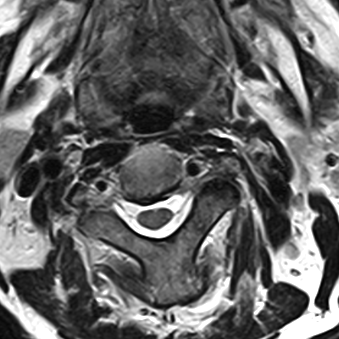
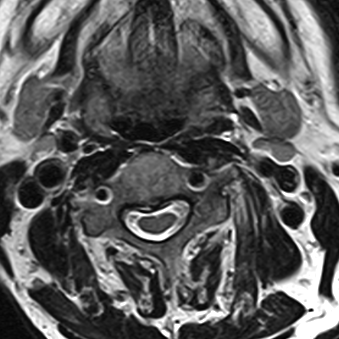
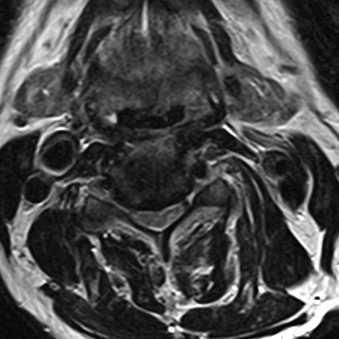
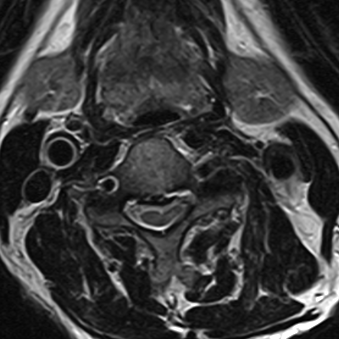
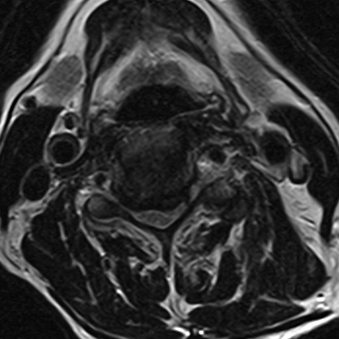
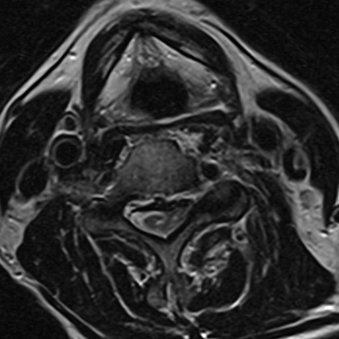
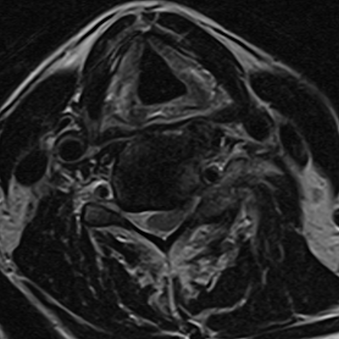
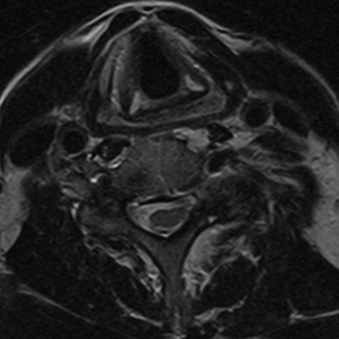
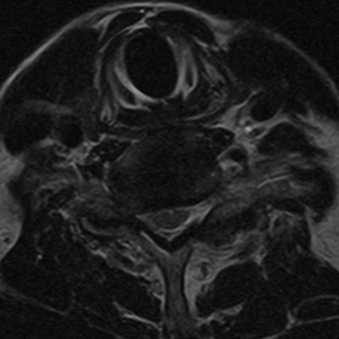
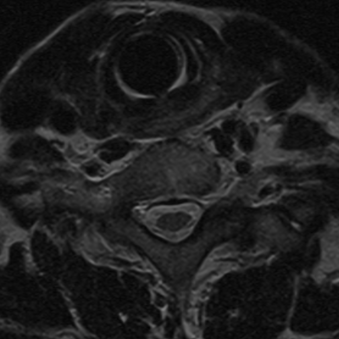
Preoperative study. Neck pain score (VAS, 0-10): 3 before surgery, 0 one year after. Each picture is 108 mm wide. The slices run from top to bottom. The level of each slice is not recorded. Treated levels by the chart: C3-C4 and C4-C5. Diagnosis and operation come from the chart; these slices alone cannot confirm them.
Cervical spine, transverse T2 MRI. Clinical diagnosis: cervical spondylosis.